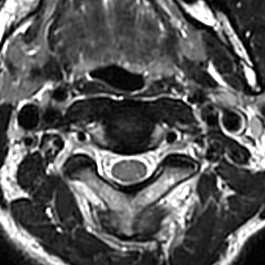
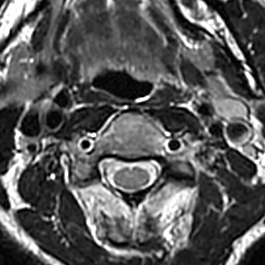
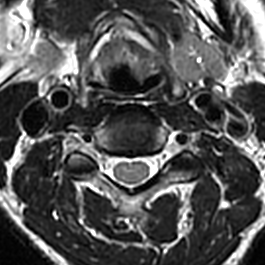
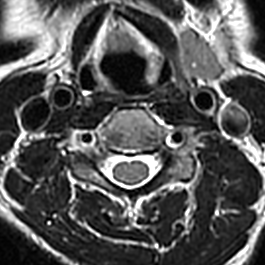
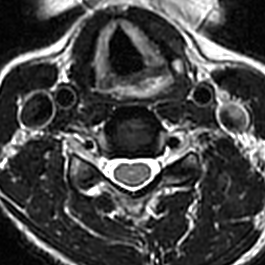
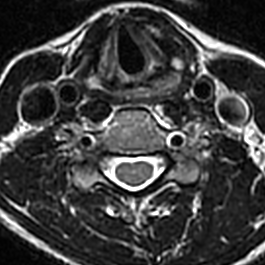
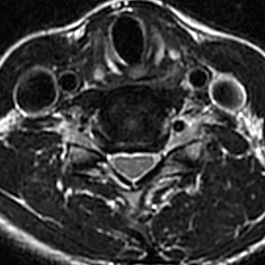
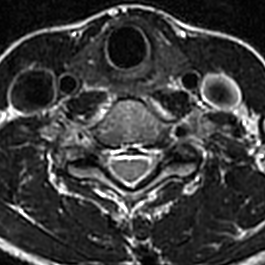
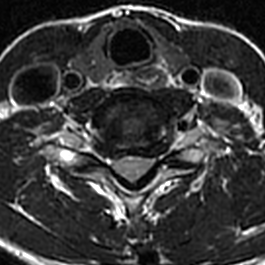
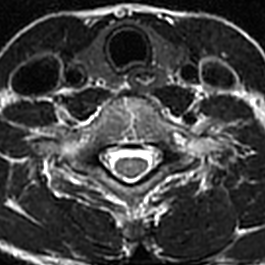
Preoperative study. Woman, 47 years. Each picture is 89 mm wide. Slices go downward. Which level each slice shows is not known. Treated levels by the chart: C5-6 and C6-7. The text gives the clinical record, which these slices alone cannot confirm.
- T2-weighted MRI in the axial plane of the cervical spine.
- Diagnosis: symptomatic cervical spondylosis.
- Treatment: anterior cervical discectomy and fusion (ACDF).